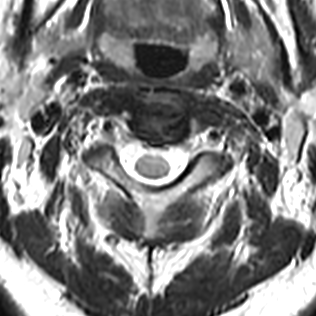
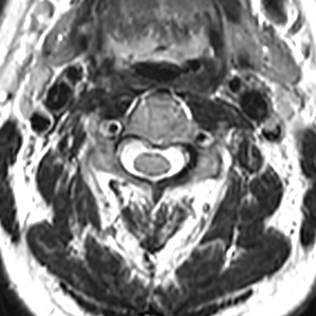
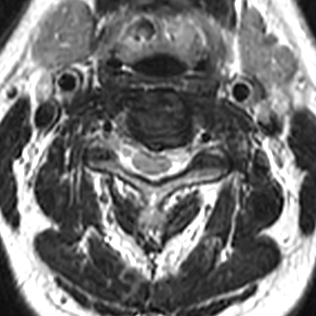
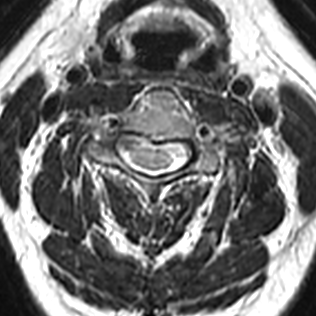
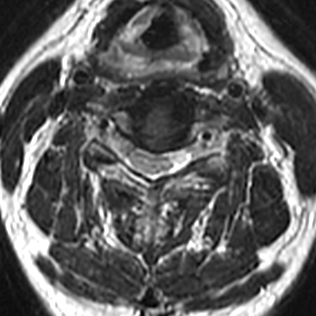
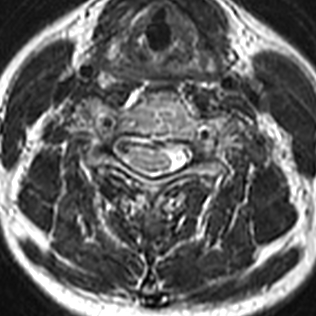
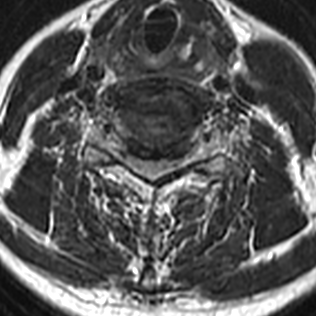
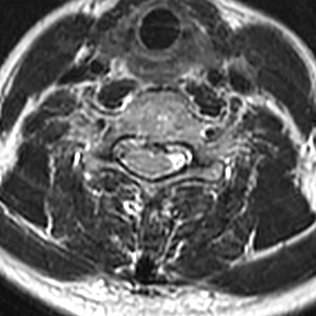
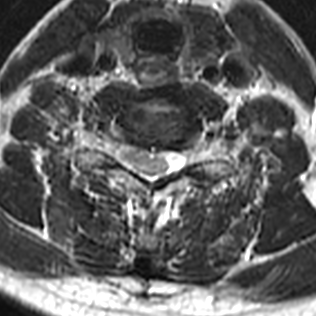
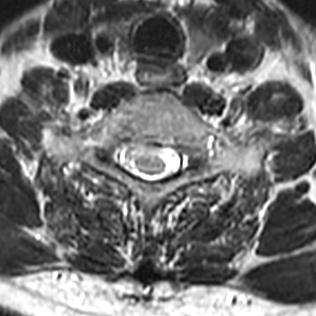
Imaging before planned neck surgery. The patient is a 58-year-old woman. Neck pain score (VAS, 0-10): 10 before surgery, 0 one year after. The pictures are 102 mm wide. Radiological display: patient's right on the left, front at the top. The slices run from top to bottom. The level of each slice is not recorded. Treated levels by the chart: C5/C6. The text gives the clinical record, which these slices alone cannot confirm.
- Cervical spine, T2-weighted MRI in the axial plane.
- The patient has spondylosis of the cervical spine.
- Treatment: anterior cervical discectomy and fusion (ACDF).